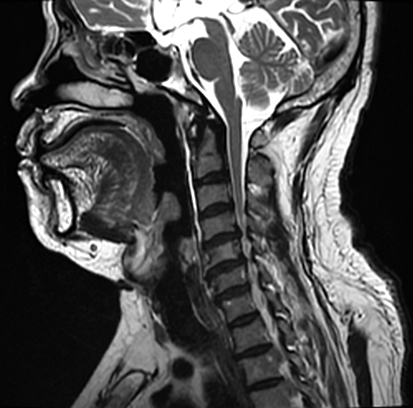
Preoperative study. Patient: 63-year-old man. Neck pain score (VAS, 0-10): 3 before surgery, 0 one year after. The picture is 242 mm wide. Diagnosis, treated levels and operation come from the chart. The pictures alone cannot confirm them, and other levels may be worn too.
Study: Cervical spine, sagittal T2-weighted MRI.
The clinical diagnosis was spondylosis of the cervical spine. Two disc levels were treated: C4/C5 and C5/C6. The patient went on to anterior cervical corpectomy and fusion of C5, which treats C4/C5 and C5/C6.